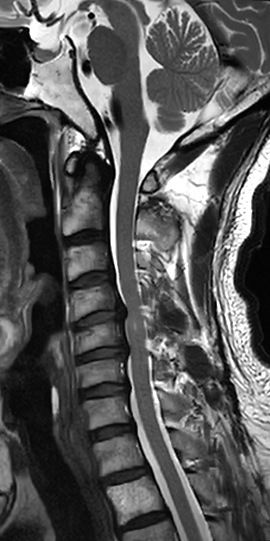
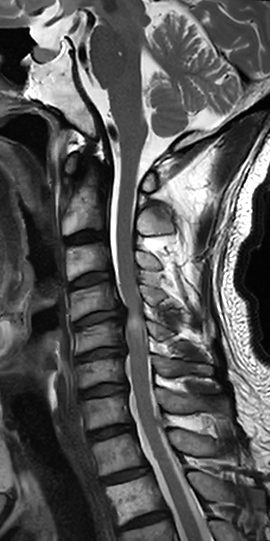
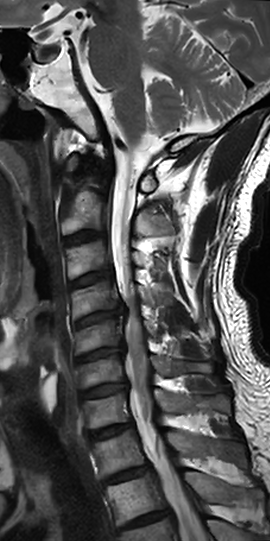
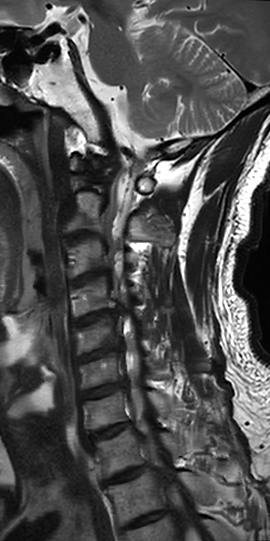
Images 1 to 4: sagittal T2-weighted MRI.
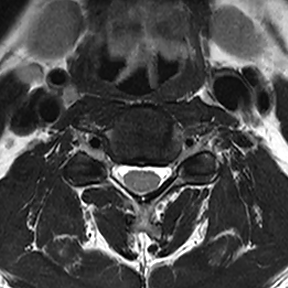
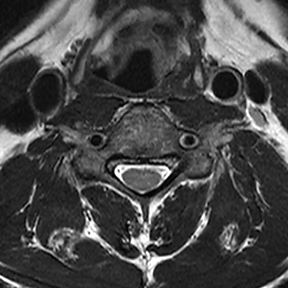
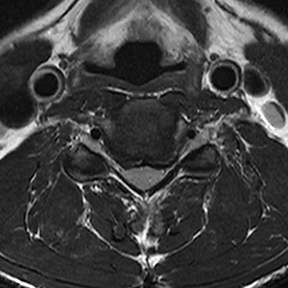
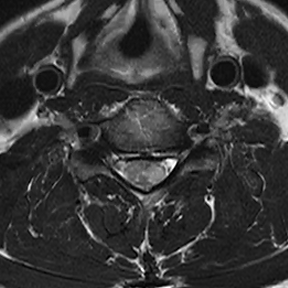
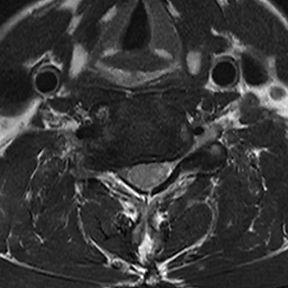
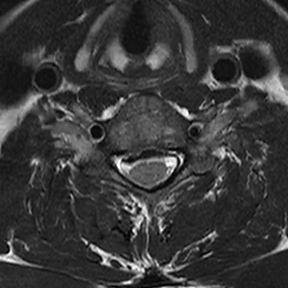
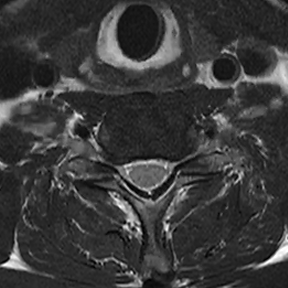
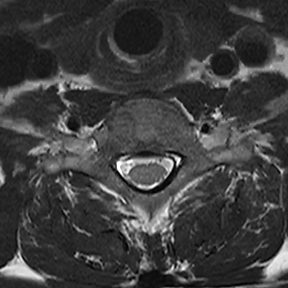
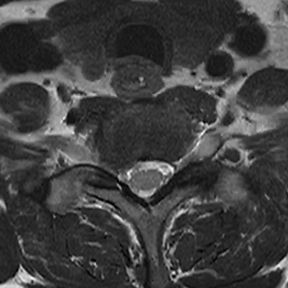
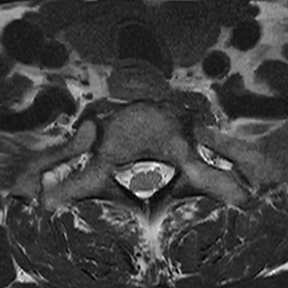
Images 5 to 14: transverse T2 MRI.
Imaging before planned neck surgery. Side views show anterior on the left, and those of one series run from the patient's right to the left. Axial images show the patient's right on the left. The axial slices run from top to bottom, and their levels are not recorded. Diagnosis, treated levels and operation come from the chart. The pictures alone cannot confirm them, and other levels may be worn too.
Diagnosis: mixed cervical spondylotic myelopathy and radiculopathy. The levels chosen for surgery are C4/C5 and C5/C6.